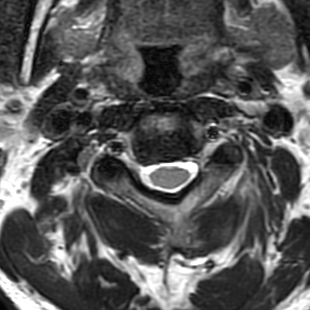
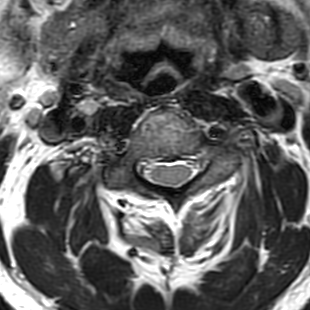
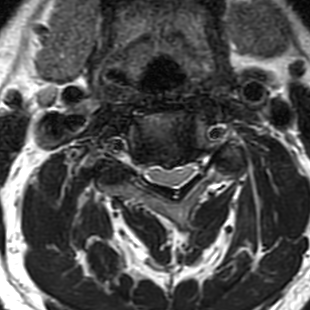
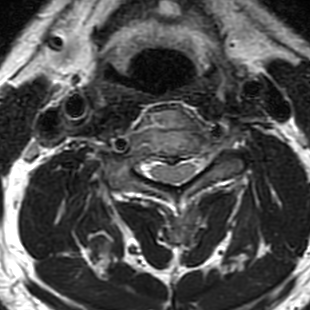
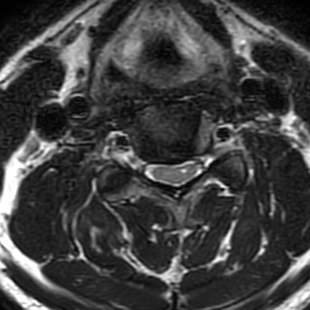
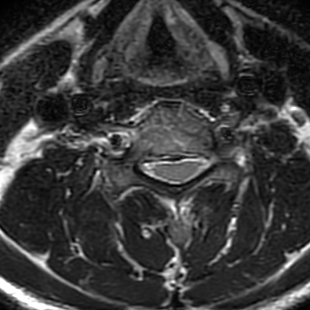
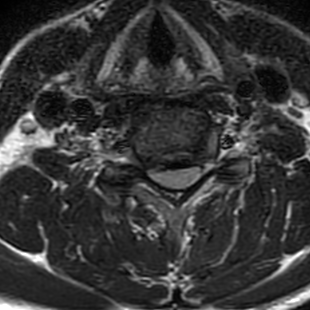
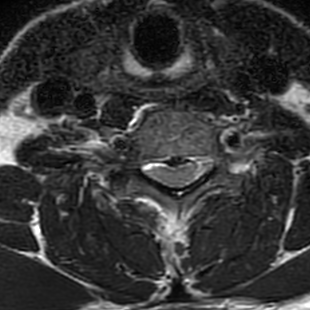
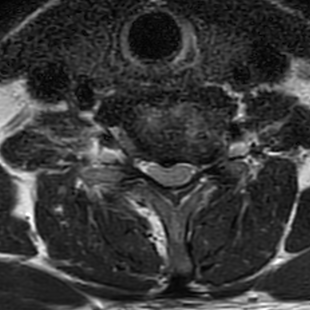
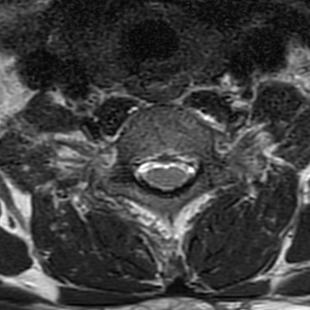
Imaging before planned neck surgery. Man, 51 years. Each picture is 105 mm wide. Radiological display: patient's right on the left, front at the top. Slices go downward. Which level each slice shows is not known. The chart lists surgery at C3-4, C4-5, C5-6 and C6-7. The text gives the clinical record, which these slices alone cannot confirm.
Axial T2-weighted MRI of the cervical spine. The clinical diagnosis was cervical spondylosis. The patient went on to anterior discectomy and fusion.